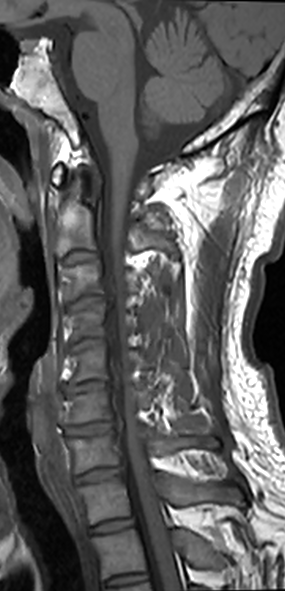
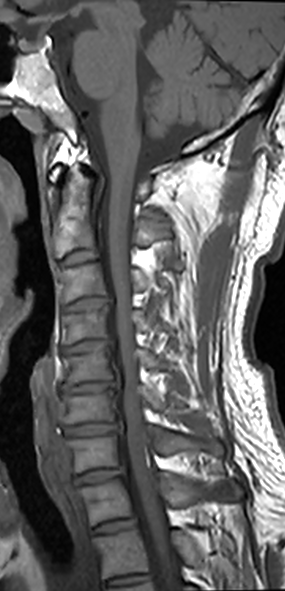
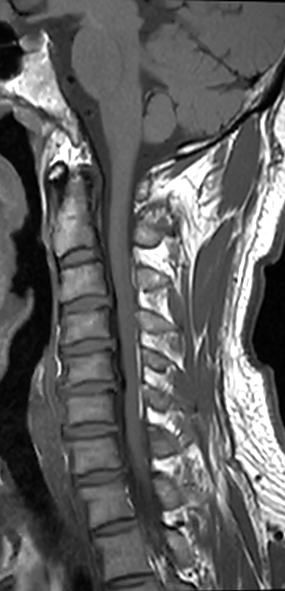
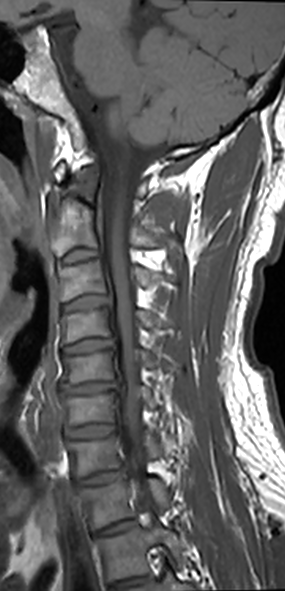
Images 1 to 4: T1-weighted MRI in the sagittal plane.
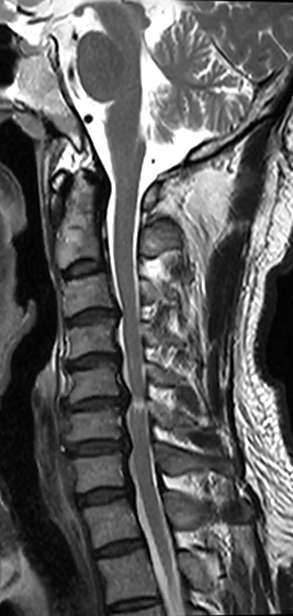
Image 5: sagittal T2 MRI.
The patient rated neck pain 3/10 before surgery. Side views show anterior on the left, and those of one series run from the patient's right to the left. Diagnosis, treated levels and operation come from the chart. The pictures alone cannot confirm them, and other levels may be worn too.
The clinical diagnosis was cervical spondylosis. Two disc levels were treated: C5-C6 and C6-C7. Treatment: anterior discectomy and fusion, C5-C6 and C6-C7.